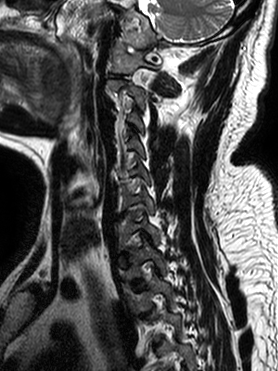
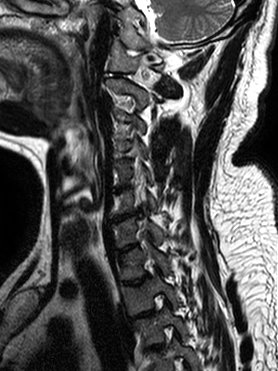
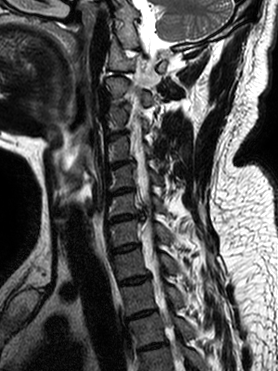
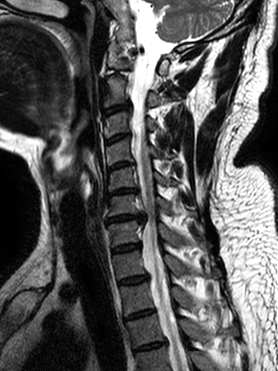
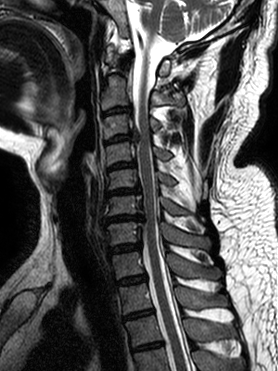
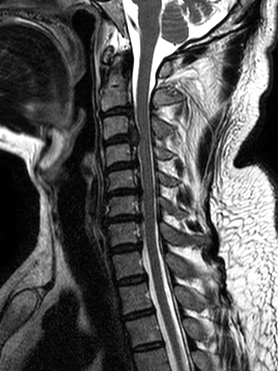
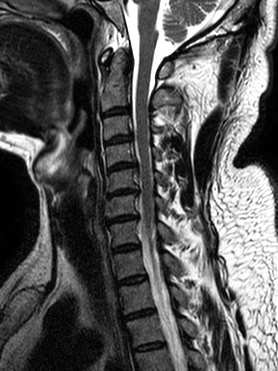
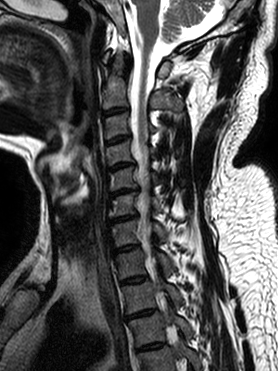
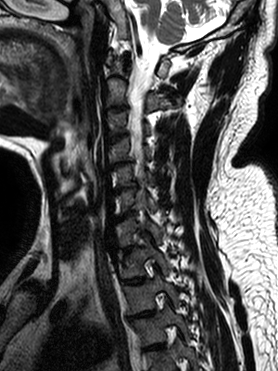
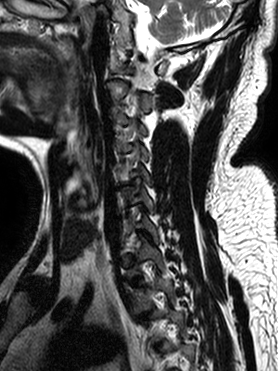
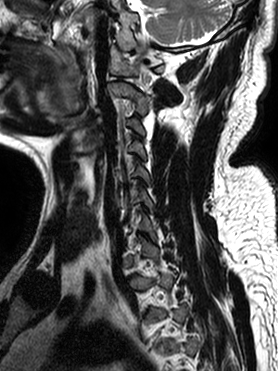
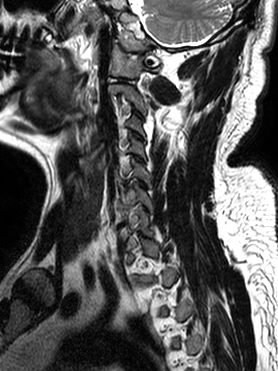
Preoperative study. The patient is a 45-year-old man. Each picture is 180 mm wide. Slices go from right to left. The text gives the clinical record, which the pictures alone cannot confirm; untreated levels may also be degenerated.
Study: Sagittal T2 MRI of the cervical spine.
Diagnosis: symptomatic cervical spondylosis. Surgery treated C3-4, C4-5, C5-6 and C6-7. The patient went on to ACDF at C3-4, C4-5, C5-6 and C6-7.